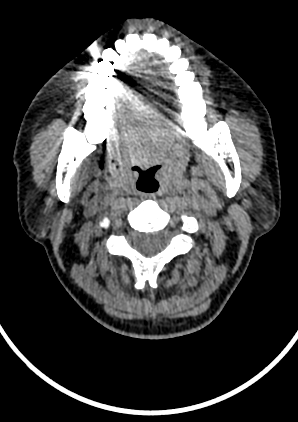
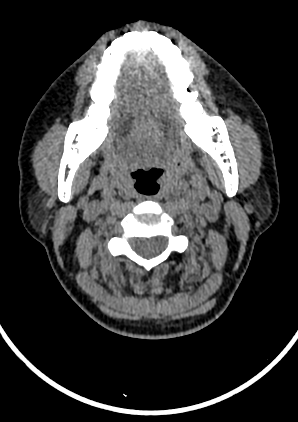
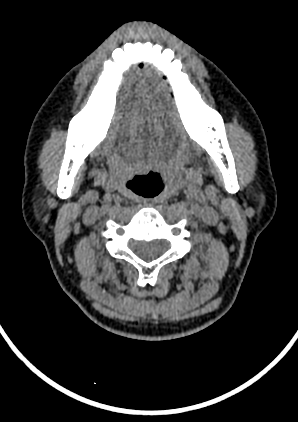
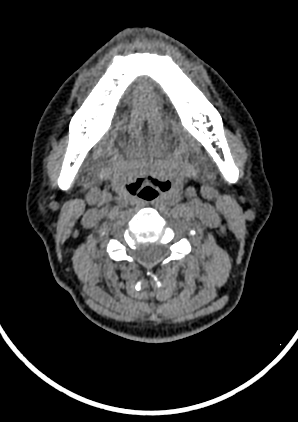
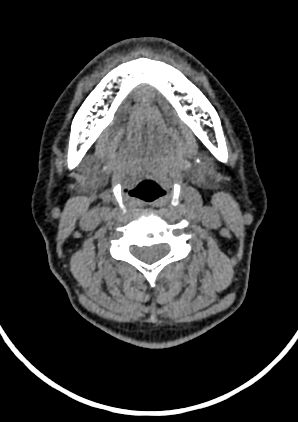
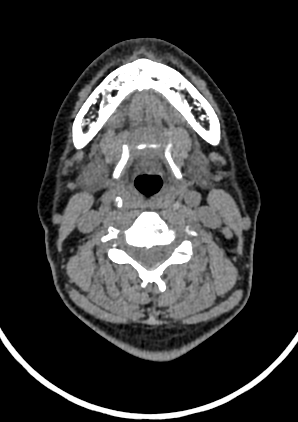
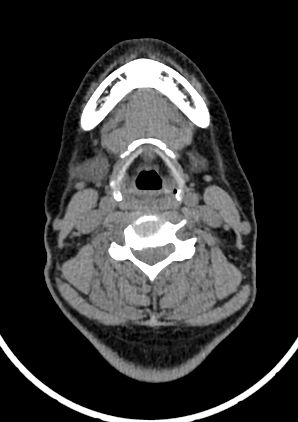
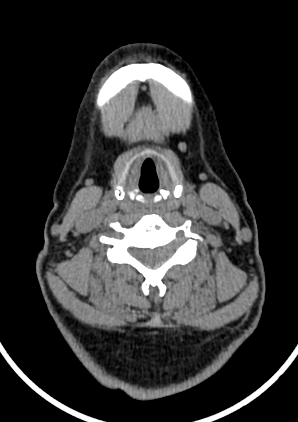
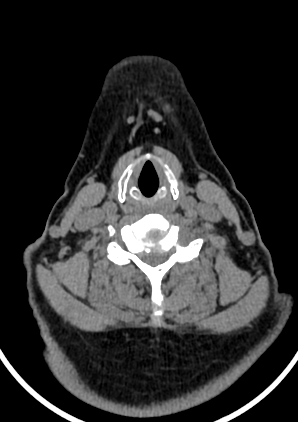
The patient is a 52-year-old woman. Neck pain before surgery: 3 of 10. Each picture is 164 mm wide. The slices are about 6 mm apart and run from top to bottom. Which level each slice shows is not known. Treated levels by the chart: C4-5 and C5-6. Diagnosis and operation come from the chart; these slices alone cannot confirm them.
{"study": "axial CT in a soft-tissue window", "clinical_diagnosis": "symptomatic cervical spondylosis", "operation": "anterior discectomy and fusion"}